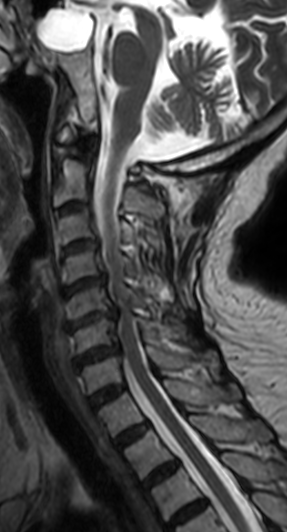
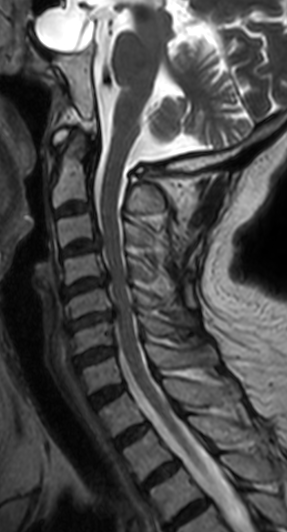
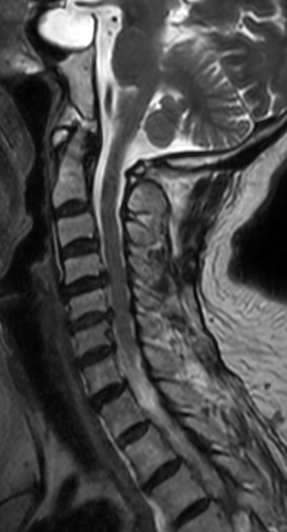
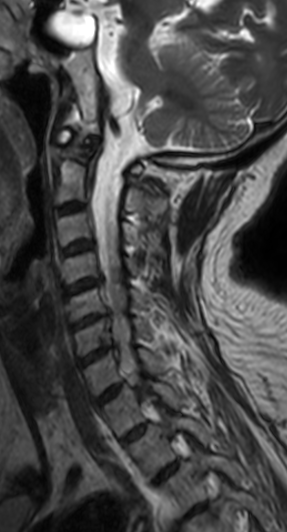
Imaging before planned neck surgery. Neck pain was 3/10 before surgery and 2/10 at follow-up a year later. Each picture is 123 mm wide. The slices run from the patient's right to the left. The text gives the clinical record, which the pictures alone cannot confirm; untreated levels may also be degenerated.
This is a sagittal T2 MRI of the neck. The clinical diagnosis was mixed cervical spondylotic myelopathy and radiculopathy. The levels chosen for surgery are C4/C5 and C5/C6. Surgery was ACDF at C4/C5 and C5/C6.